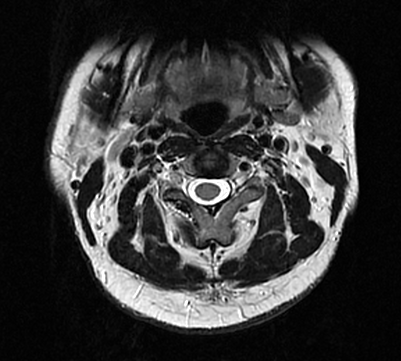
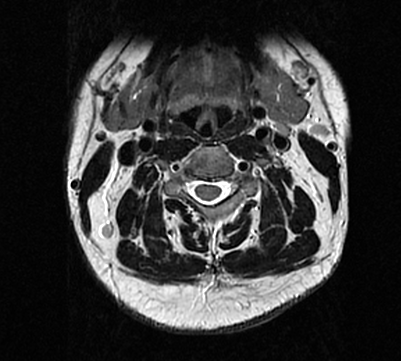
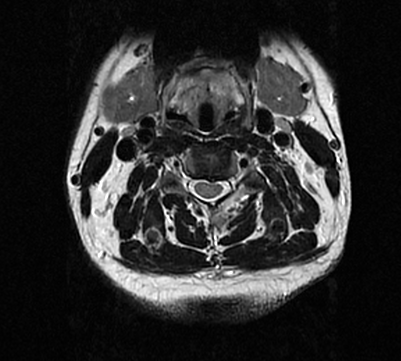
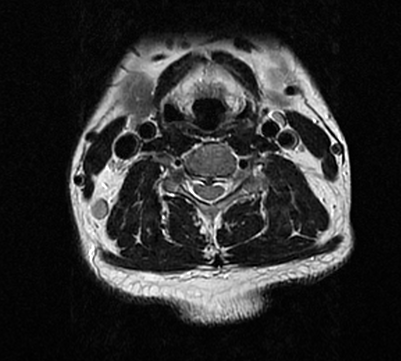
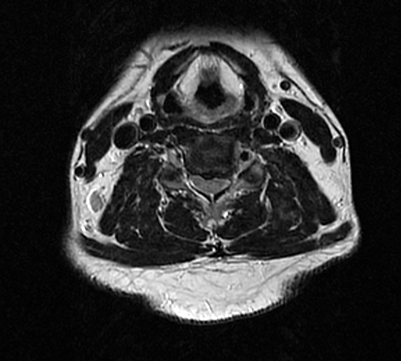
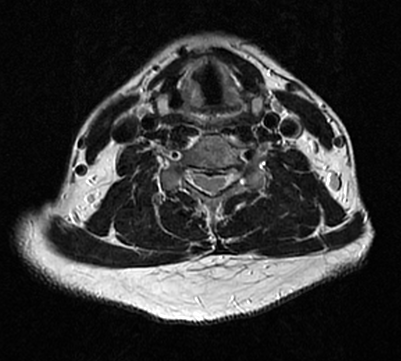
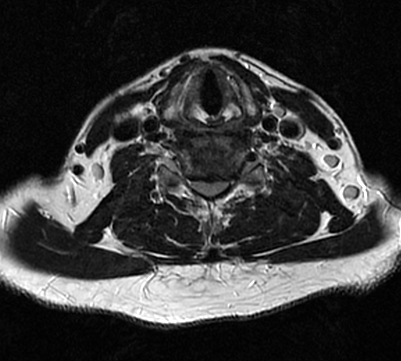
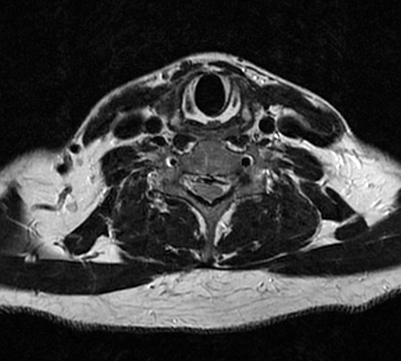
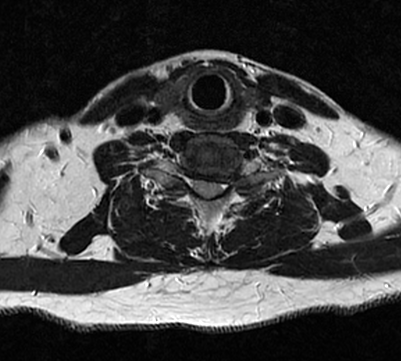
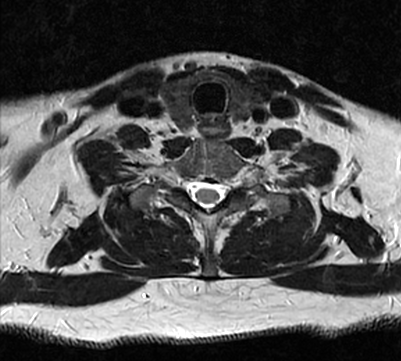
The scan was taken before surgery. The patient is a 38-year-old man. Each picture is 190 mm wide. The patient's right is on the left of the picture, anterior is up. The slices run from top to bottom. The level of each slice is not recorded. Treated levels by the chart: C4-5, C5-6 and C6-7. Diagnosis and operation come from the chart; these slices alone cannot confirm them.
Study: Transverse T2 MRI of the cervical spine.
Clinical diagnosis: mixed cervical spondylotic myelopathy and radiculopathy. The patient went on to anterior discectomy and fusion.